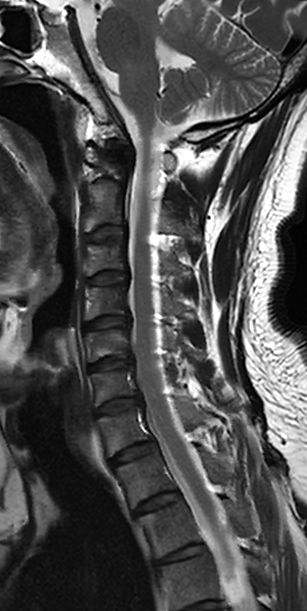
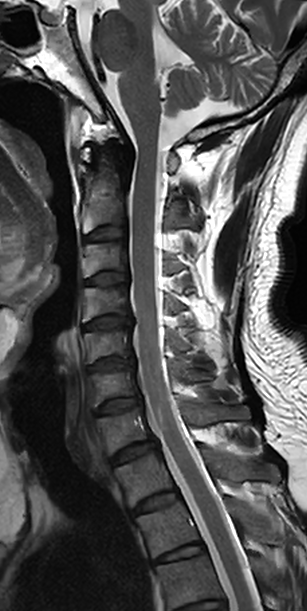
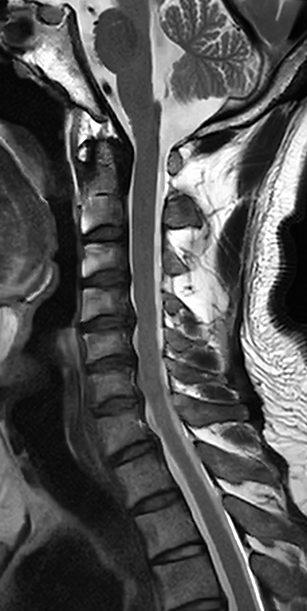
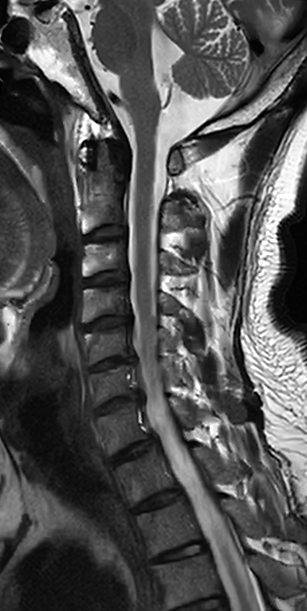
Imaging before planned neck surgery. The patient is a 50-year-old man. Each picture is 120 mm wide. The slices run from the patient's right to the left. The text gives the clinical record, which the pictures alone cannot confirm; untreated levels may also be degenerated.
- Sagittal T2 MRI of the cervical spine.
- The patient has cervical spondylosis.
- The levels chosen for surgery are C5/C6 and C6/C7.
- Treatment: ACDF, C5/C6 and C6/C7.